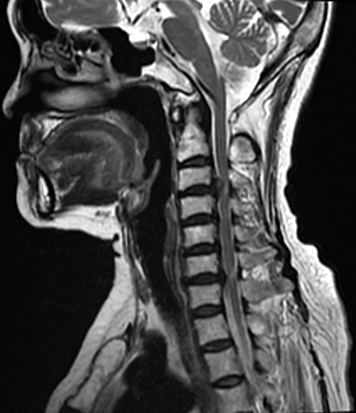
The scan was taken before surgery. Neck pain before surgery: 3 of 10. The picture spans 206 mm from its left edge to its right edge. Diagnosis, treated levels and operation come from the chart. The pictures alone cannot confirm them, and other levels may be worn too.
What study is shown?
Cervical spine, sagittal T2 MRI.
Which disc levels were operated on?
C3-4 and C6-7.
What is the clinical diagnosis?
Cervical spondylosis.
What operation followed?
Surgery was anterior cervical discectomy and fusion at C3-4 and C6-7.